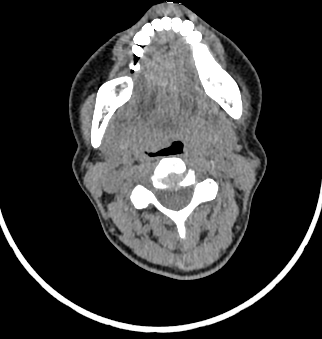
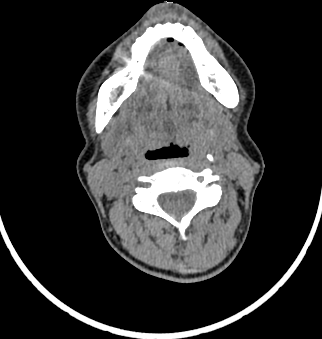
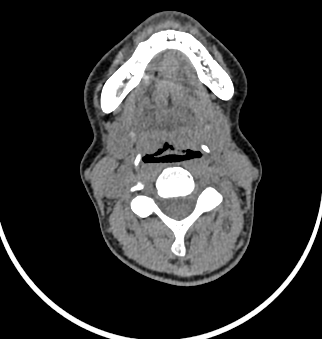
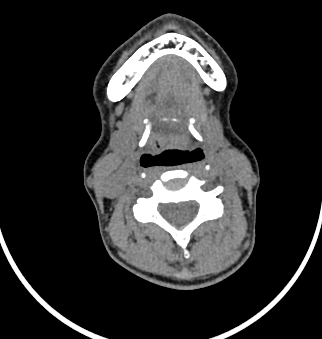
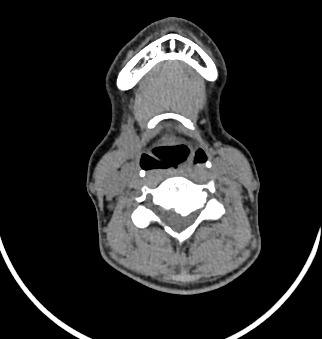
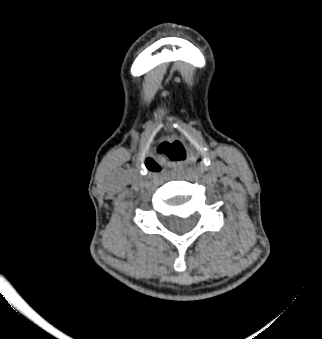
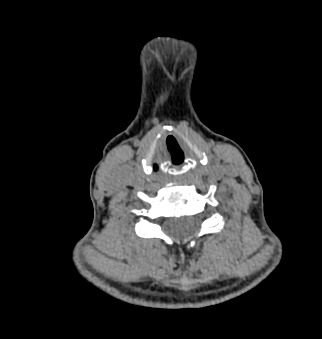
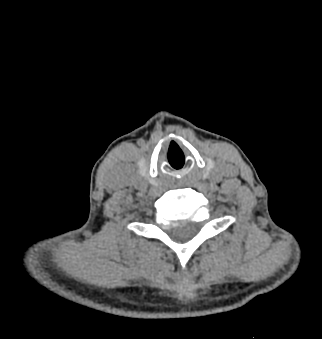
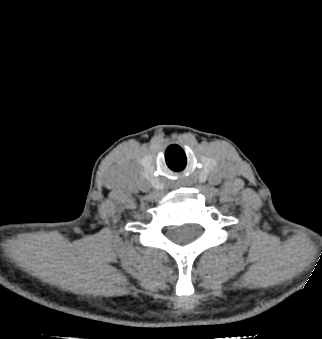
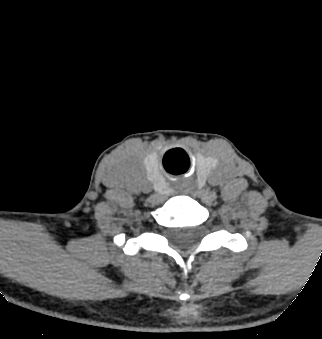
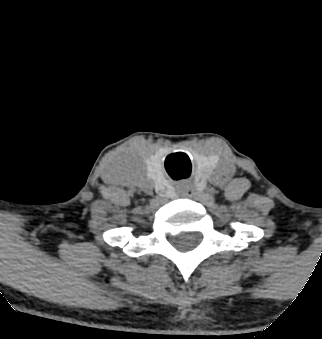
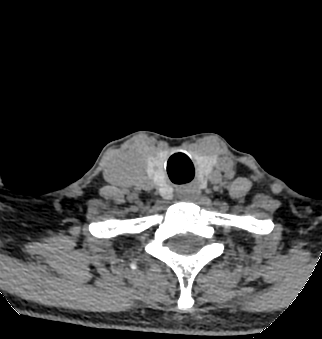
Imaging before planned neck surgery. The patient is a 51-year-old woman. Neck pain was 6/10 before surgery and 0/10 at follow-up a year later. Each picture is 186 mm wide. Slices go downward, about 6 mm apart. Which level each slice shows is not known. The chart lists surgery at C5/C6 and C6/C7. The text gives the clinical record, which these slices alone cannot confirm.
This is an axial CT in a soft-tissue window of the neck. The patient has cervical spondylosis. Treatment: anterior cervical discectomy and fusion (ACDF).